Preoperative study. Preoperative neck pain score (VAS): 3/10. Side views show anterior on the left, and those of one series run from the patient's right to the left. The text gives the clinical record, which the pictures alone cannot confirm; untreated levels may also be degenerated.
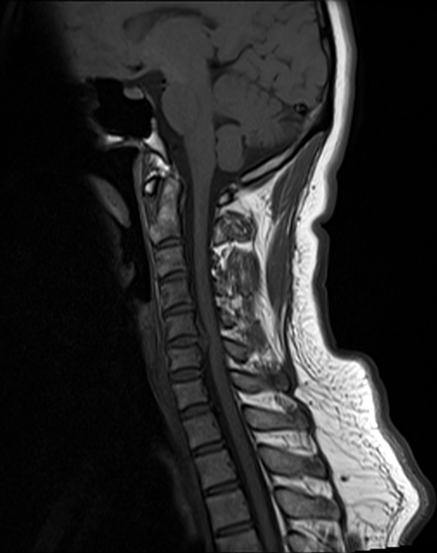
Image 1: sagittal T1 MRI.
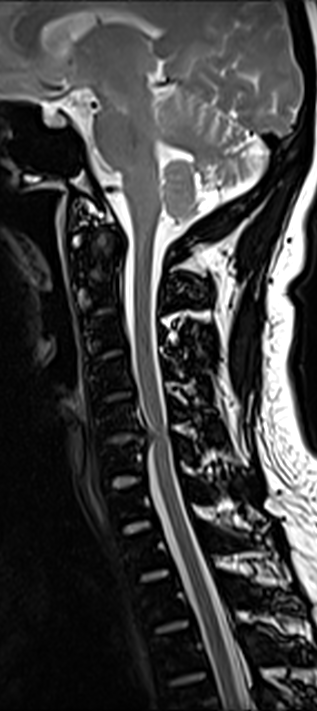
Image 2: T2-weighted MRI in the sagittal plane.
The clinical diagnosis was cervical spondylosis. The treated level is C5-C6. Treatment: anterior discectomy and fusion, C5-C6.